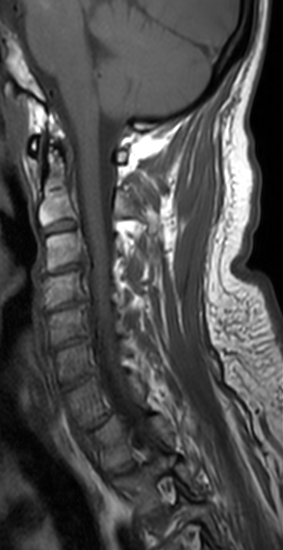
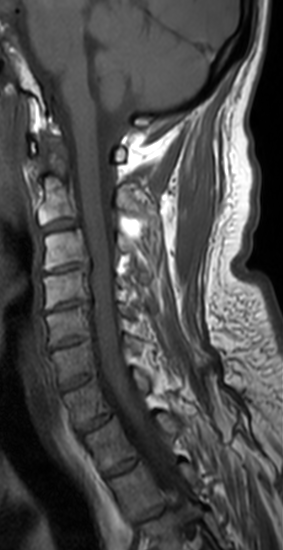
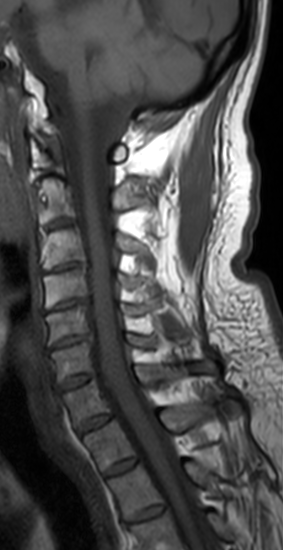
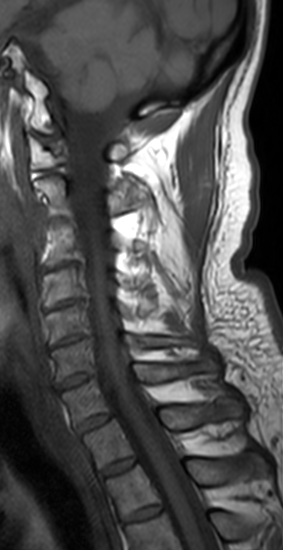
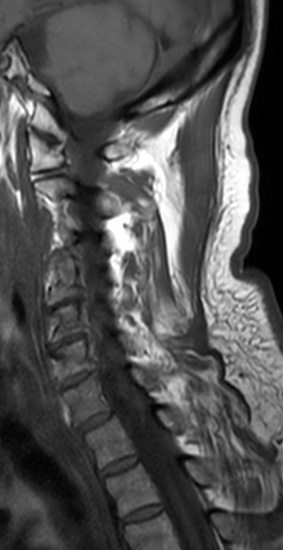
Images 1 to 5: sagittal T1 MRI.
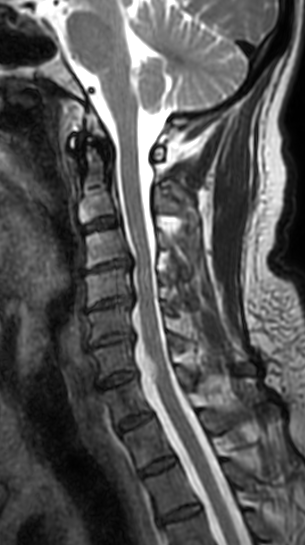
Image 6: sagittal T2-weighted MRI.
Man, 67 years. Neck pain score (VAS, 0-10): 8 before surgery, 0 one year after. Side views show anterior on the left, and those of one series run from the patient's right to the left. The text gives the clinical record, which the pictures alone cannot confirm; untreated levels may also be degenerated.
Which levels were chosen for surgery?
C4/C5 and C5/C6.
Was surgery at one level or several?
Two levels.
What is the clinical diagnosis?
Symptomatic cervical spondylosis.
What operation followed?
Surgery was ACDF at C4/C5 and C5/C6.